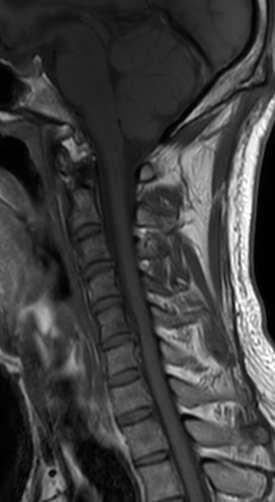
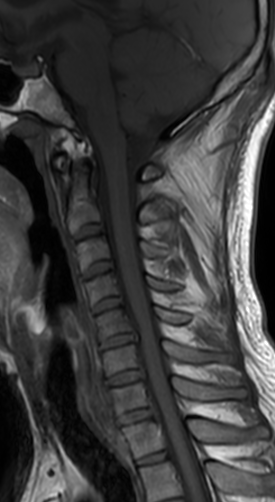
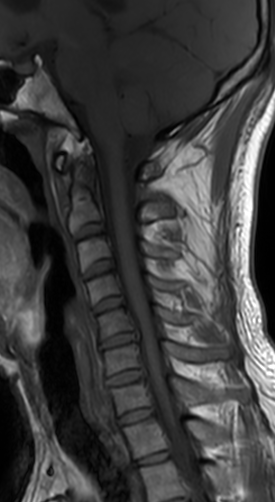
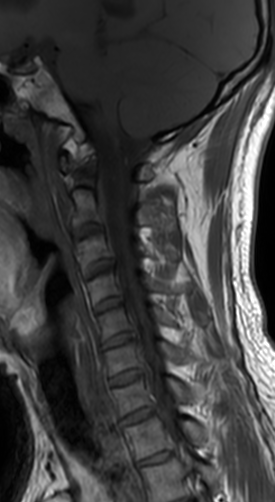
Images 1 to 4: T1-weighted MRI in the sagittal plane.
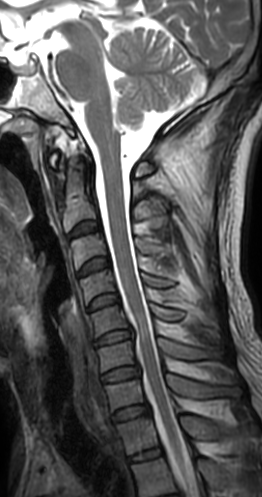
Image 5: sagittal T2-weighted MRI.
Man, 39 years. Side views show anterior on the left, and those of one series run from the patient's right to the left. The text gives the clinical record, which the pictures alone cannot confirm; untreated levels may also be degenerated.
{"study": "cervical spine", "clinical_diagnosis": "symptomatic cervical spondylosis", "levels": ["C5-6"], "operation": "anterior discectomy and fusion"}